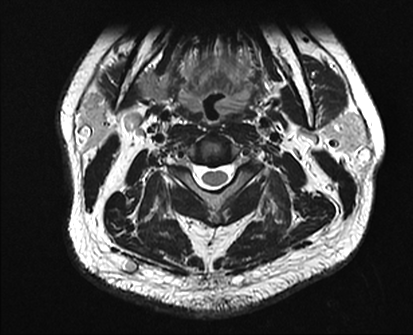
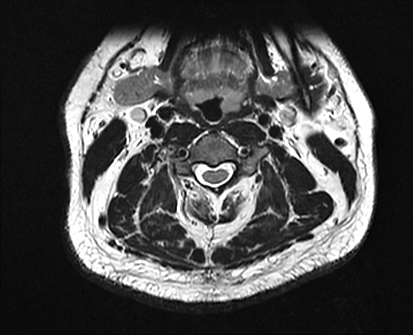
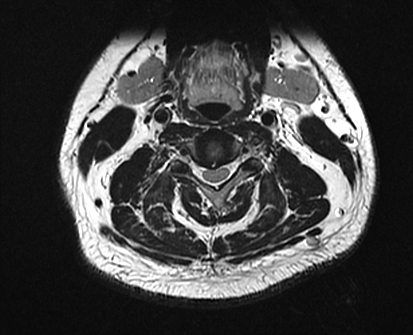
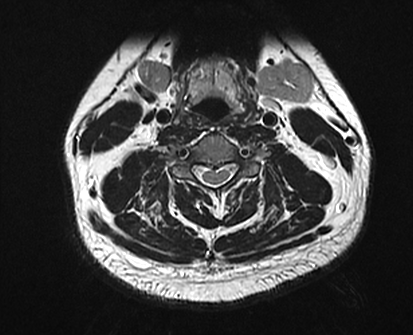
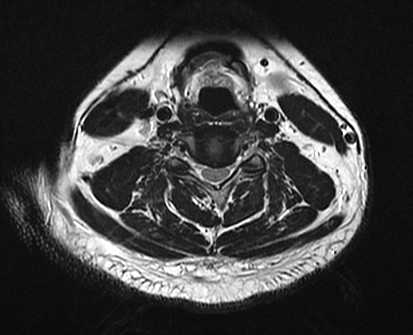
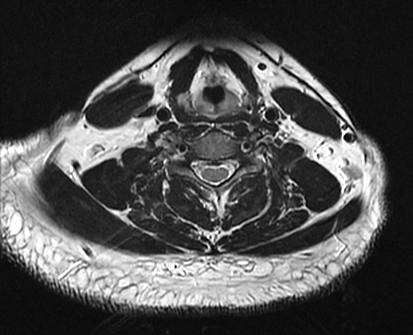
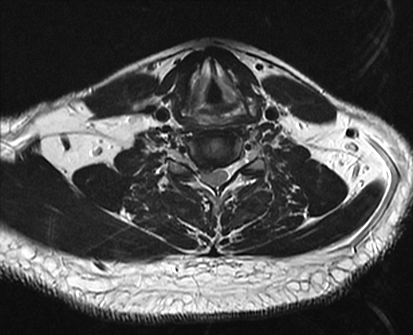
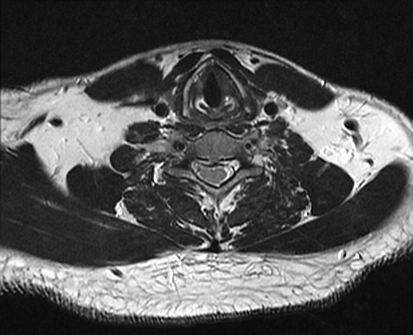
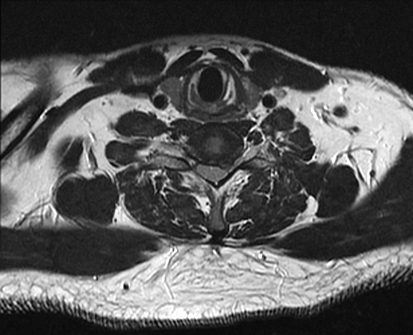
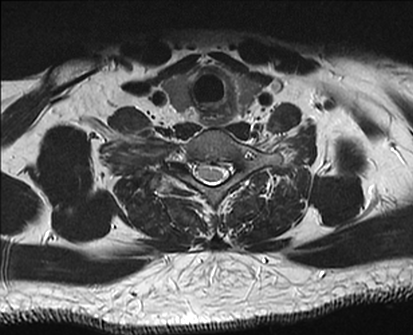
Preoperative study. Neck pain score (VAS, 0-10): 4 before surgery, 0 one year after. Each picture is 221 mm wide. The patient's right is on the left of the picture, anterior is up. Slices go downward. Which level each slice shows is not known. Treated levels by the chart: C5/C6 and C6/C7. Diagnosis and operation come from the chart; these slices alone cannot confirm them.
- Transverse T2 MRI of the cervical spine.
- The clinical diagnosis was symptomatic cervical spondylosis.